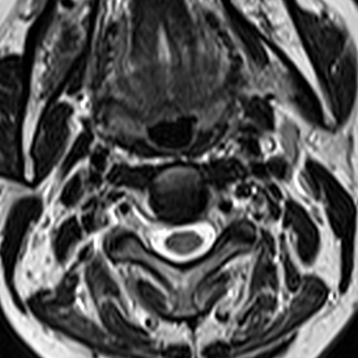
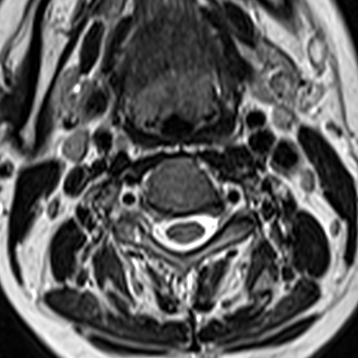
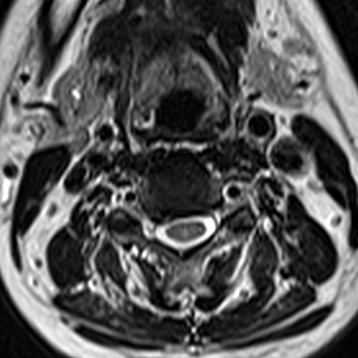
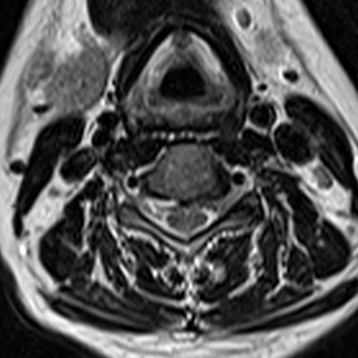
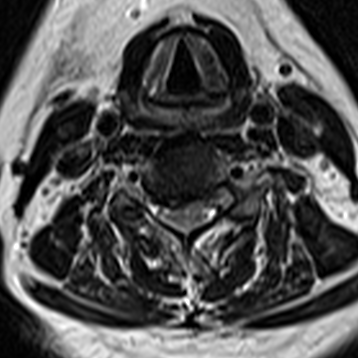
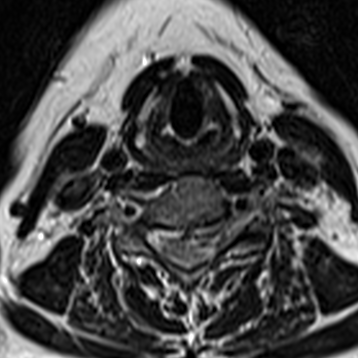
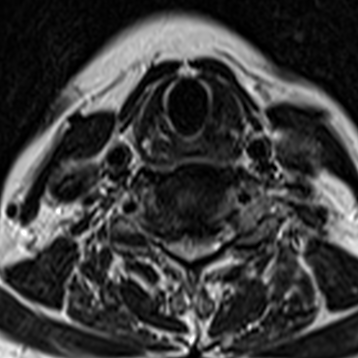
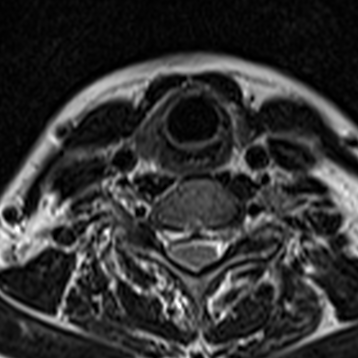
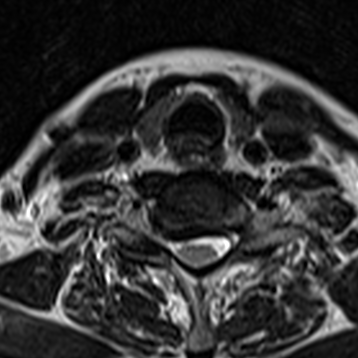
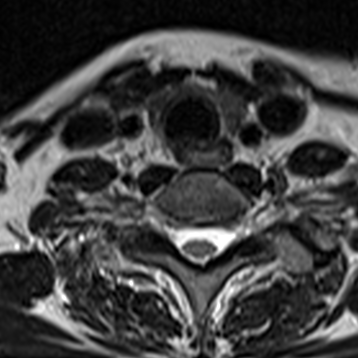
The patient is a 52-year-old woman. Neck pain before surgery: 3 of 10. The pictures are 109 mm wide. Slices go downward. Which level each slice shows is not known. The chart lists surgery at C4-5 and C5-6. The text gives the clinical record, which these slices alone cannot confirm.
{"study": "axial T2-weighted MRI", "clinical_diagnosis": "spondylosis of the cervical spine", "operation": "anterior cervical discectomy and fusion (ACDF)"}